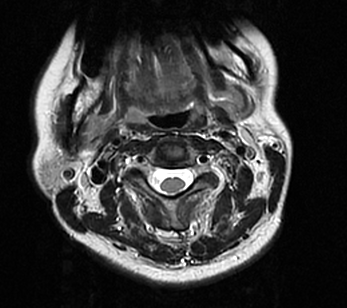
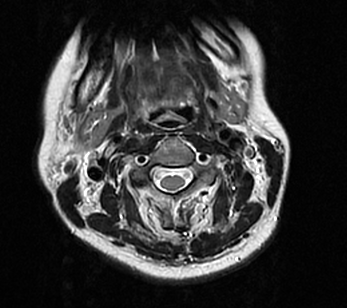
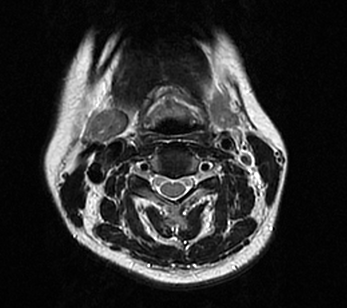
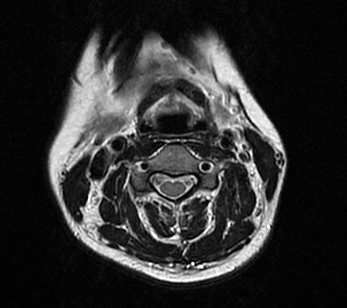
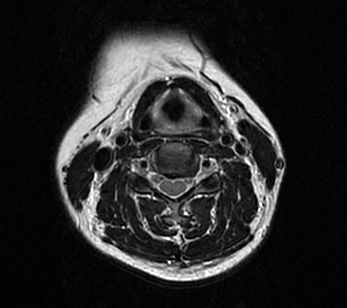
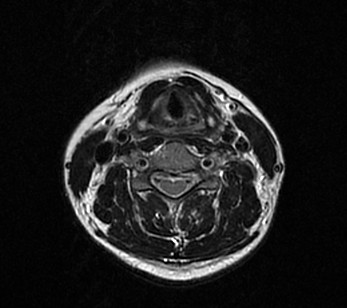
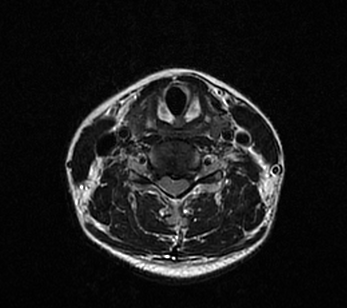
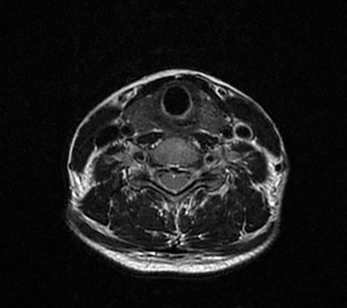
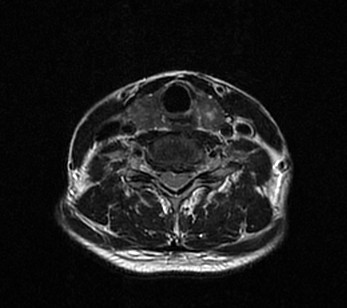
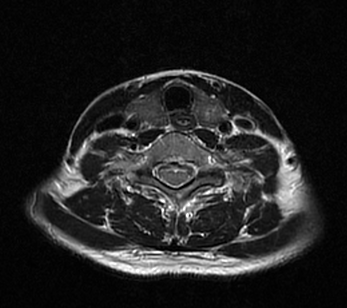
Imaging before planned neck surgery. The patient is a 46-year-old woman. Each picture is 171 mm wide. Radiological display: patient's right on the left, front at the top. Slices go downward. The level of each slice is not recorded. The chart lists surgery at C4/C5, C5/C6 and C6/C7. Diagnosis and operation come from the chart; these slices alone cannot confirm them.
Study: Transverse T2 MRI of the cervical spine.
Clinical diagnosis: cervical spondylosis. The patient went on to anterior discectomy and fusion.